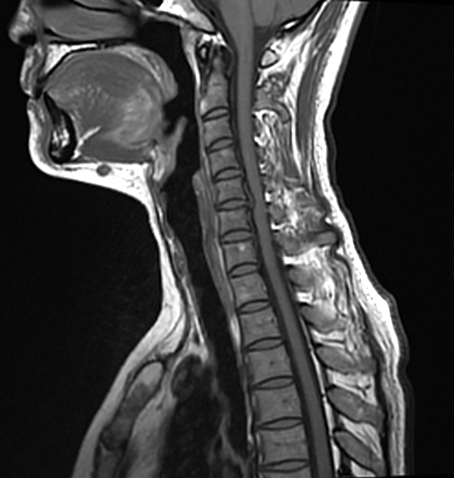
Image 1: T1-weighted MRI in the sagittal plane.
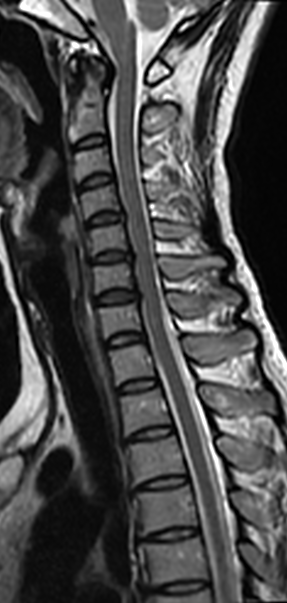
Image 2: sagittal T2-weighted MRI.
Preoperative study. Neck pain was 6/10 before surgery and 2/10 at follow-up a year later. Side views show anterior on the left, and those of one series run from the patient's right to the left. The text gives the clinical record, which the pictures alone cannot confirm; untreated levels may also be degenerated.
Diagnosis: spondylosis of the cervical spine. One disc level was treated: C5-6. The patient went on to anterior cervical discectomy and fusion (ACDF) at C5-6.